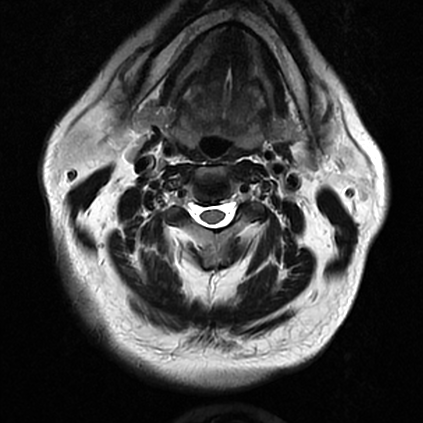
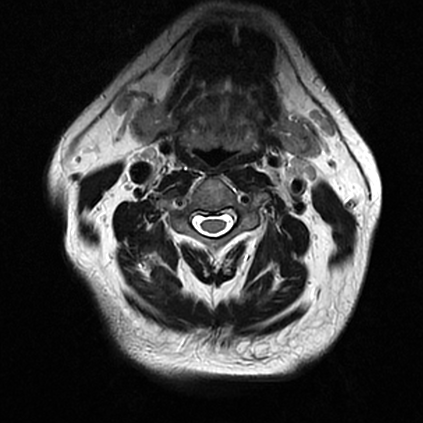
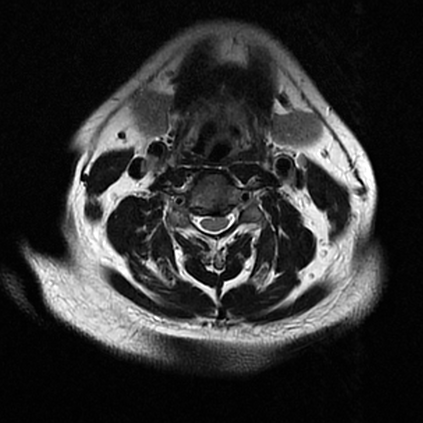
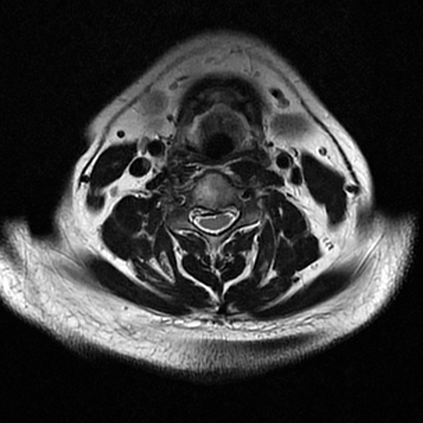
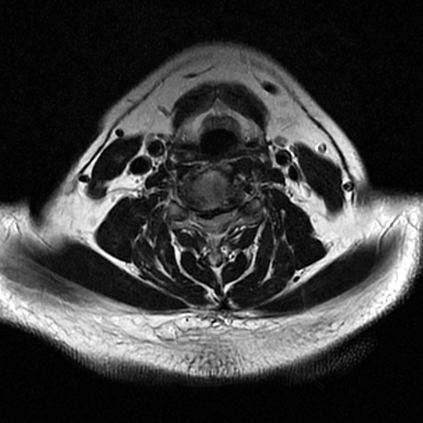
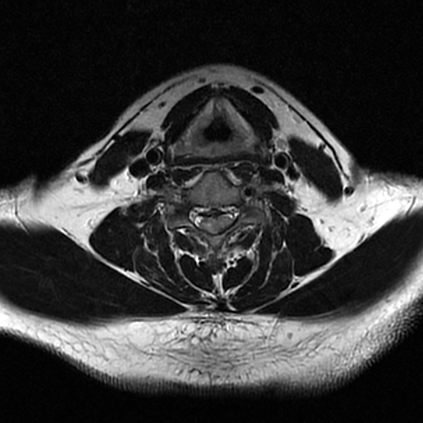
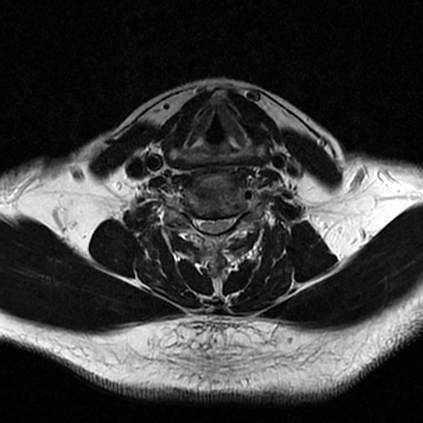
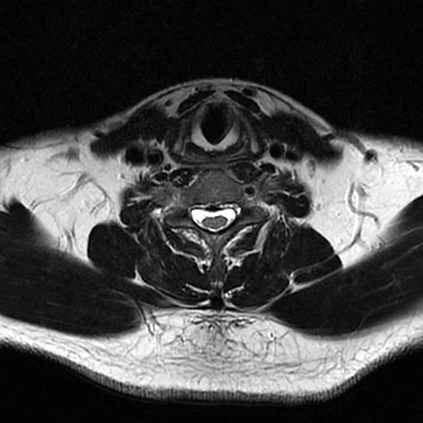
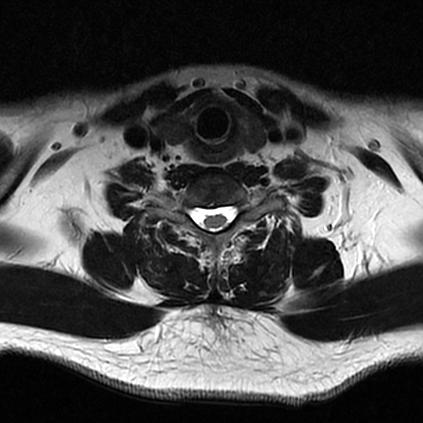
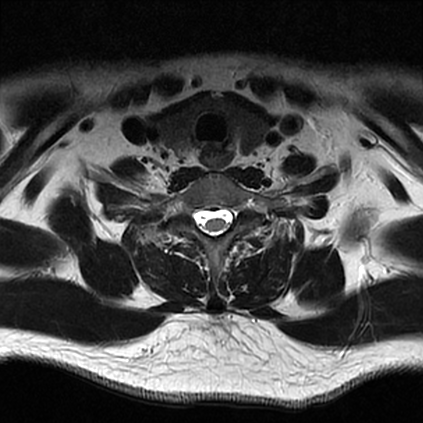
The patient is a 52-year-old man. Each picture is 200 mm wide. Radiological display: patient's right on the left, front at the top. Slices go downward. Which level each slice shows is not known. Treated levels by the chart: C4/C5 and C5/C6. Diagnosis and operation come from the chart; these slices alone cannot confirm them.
T2-weighted MRI in the axial plane of the cervical spine. Diagnosis: cervical spondylosis. Surgery was anterior cervical corpectomy and fusion.